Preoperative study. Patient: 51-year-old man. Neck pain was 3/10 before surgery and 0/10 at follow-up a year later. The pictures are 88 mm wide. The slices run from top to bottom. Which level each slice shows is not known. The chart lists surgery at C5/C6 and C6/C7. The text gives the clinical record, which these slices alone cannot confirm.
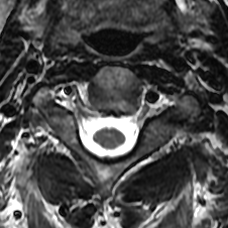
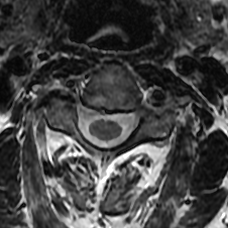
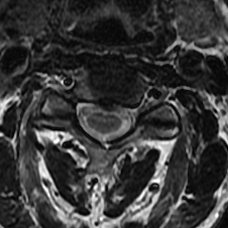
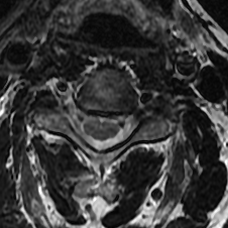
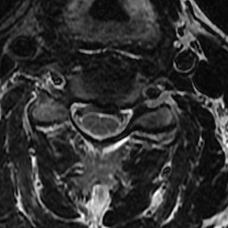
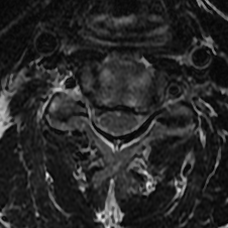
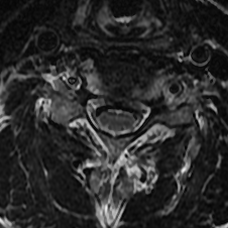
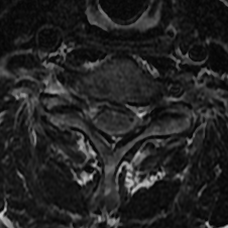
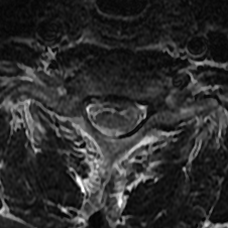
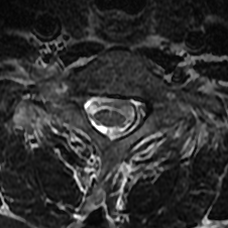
Axial T2-weighted MRI of the cervical spine. Diagnosis: cervical spondylosis. The patient went on to ACDF.